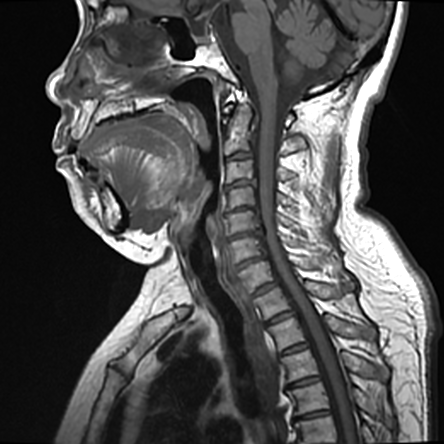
Image 1: sagittal T1-weighted MRI.
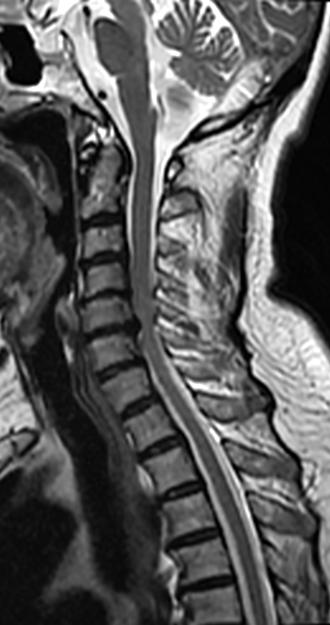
Image 2: sagittal T2-weighted MRI.
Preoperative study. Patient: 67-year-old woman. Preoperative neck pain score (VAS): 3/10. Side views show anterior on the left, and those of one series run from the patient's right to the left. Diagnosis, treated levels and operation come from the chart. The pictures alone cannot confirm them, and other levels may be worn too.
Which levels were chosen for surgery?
C4-5 and C5-6.
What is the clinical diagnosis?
Cervical spondylotic myeloradiculopathy.
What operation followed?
The patient went on to anterior discectomy and fusion at C4-5 and C5-6.